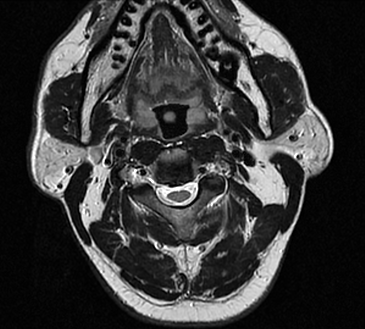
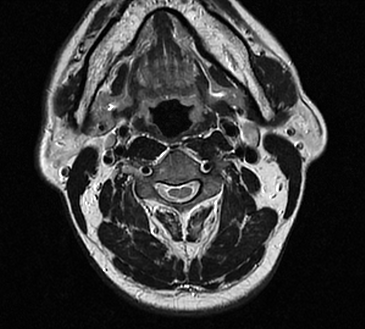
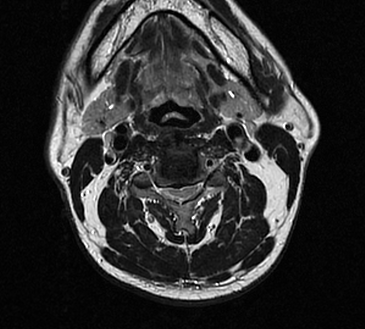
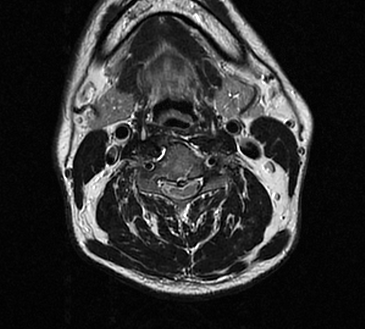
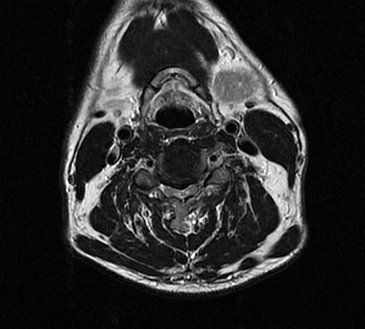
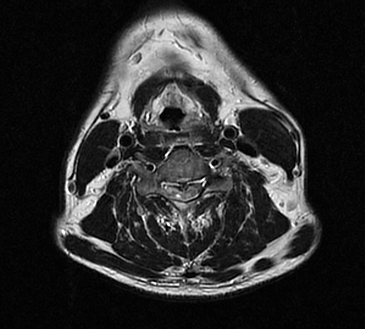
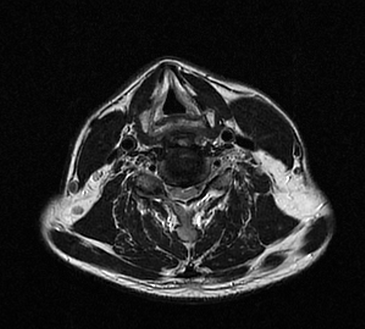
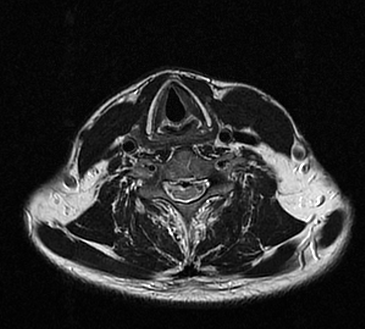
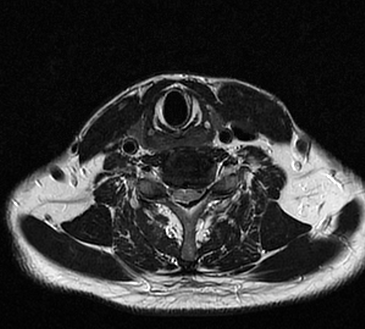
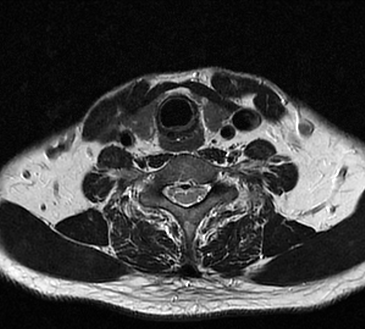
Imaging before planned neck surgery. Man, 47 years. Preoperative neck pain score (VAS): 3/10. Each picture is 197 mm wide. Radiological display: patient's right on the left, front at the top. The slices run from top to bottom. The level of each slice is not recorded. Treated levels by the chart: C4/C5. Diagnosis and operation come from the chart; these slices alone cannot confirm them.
Axial T2-weighted MRI of the cervical spine. Diagnosis: cervical spondylosis. Surgery was anterior cervical discectomy and fusion (ACDF).